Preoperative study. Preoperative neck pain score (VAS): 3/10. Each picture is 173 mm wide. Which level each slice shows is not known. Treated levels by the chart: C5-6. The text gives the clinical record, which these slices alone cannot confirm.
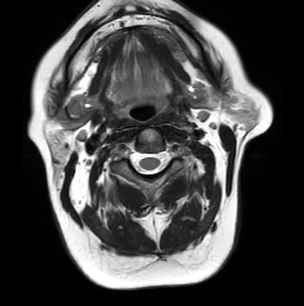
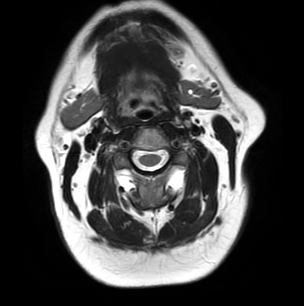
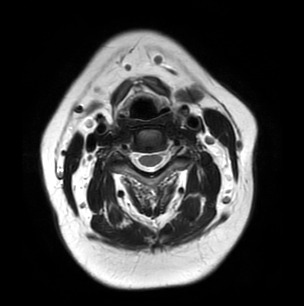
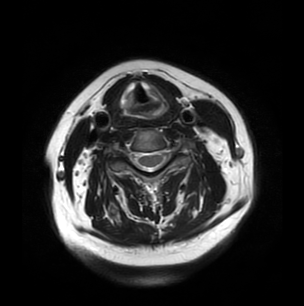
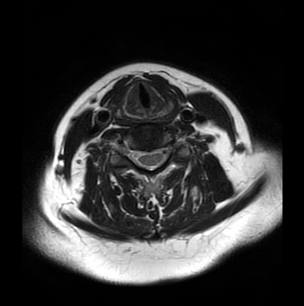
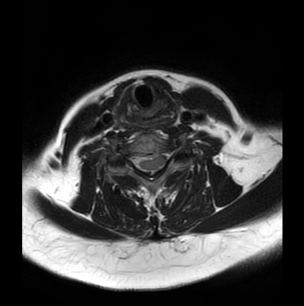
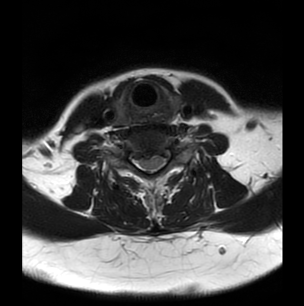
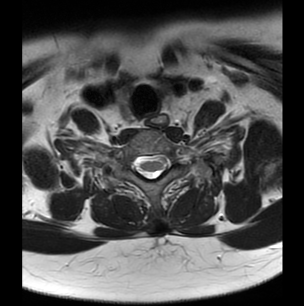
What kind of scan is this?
T2-weighted MRI in the axial plane of the cervical spine.
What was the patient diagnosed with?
Symptomatic cervical spondylosis.
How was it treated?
The patient went on to anterior cervical discectomy and fusion.